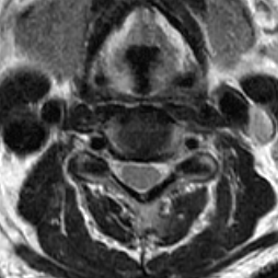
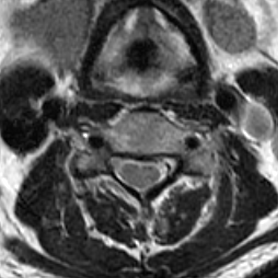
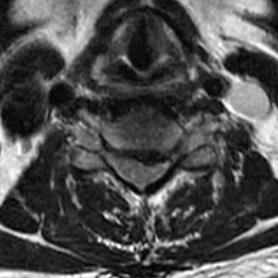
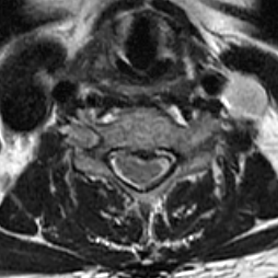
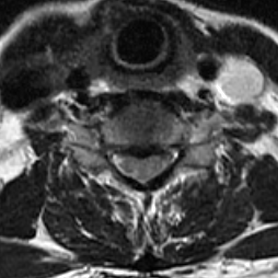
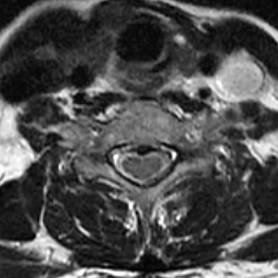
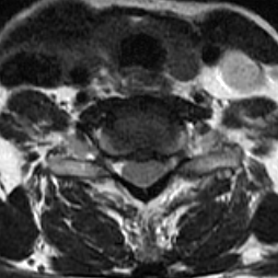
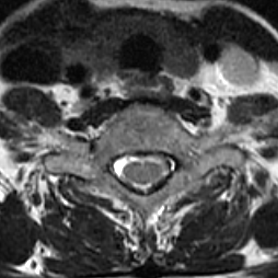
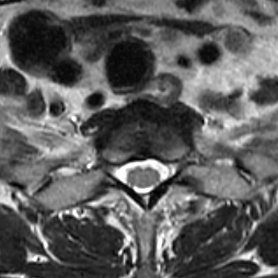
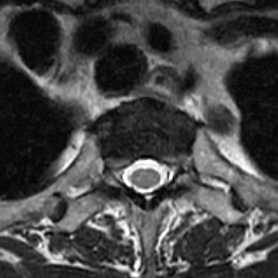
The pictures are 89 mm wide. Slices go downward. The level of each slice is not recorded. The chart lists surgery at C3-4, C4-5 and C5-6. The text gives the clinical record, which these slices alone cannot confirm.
Cervical spine, T2-weighted MRI in the axial plane. The patient has symptomatic cervical spondylosis. Surgery was anterior discectomy and fusion.